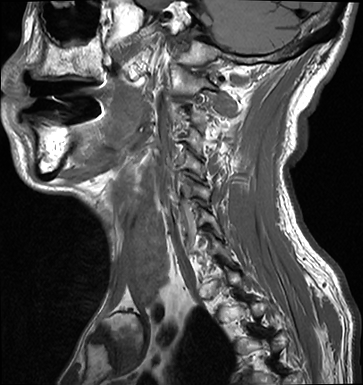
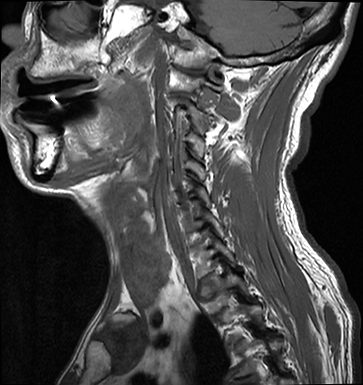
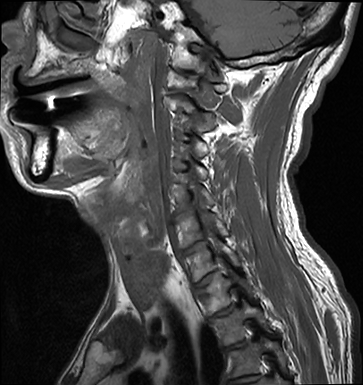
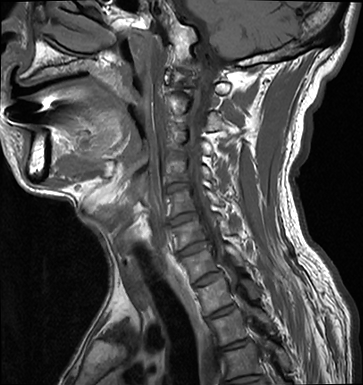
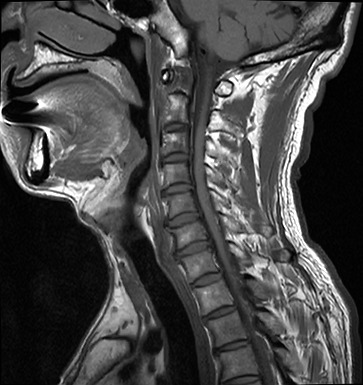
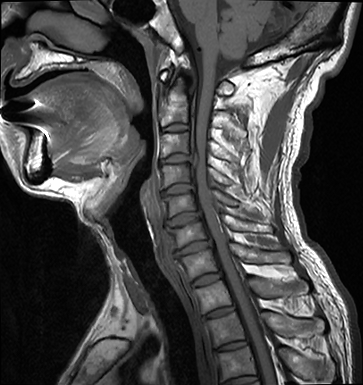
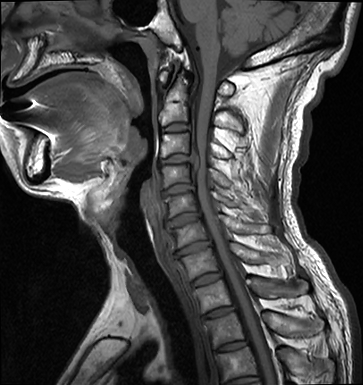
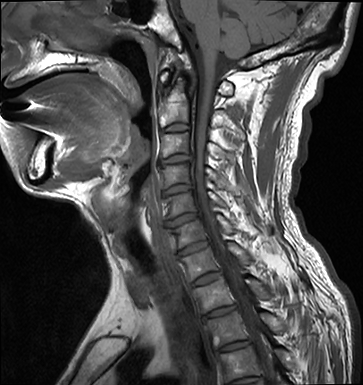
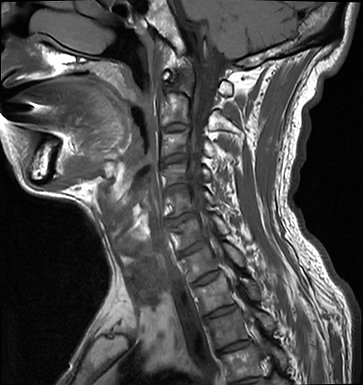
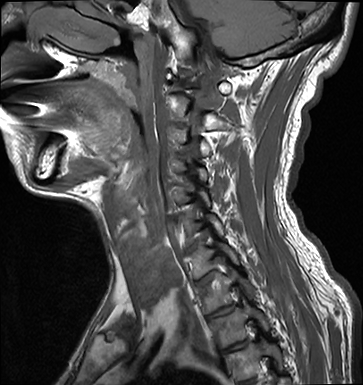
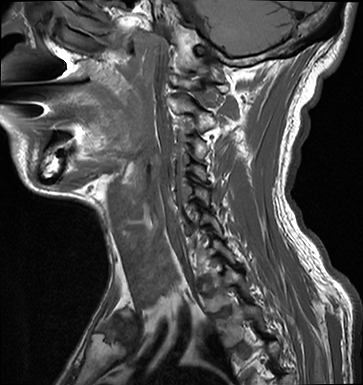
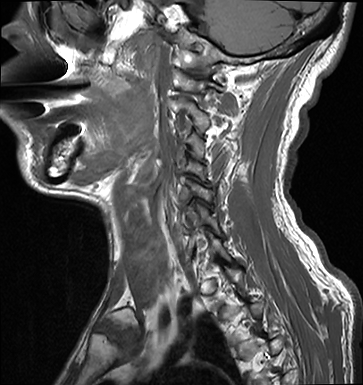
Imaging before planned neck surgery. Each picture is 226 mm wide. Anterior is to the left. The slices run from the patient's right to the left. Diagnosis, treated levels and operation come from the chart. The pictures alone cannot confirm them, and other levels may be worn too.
Cervical spine, sagittal T1 MRI. The clinical diagnosis was symptomatic cervical spondylosis. The levels chosen for surgery are C3-4 and C4-5. The patient went on to anterior cervical discectomy and fusion at C3-4 and C4-5.